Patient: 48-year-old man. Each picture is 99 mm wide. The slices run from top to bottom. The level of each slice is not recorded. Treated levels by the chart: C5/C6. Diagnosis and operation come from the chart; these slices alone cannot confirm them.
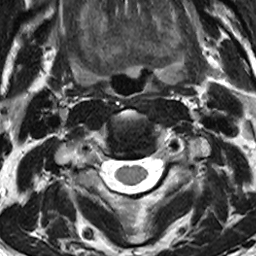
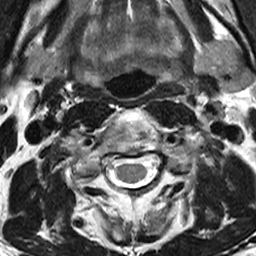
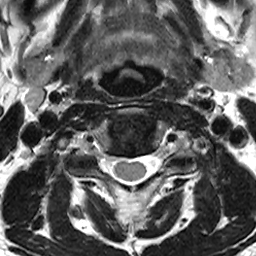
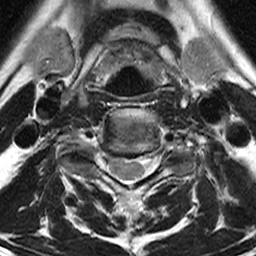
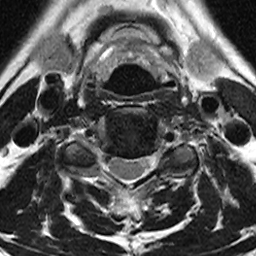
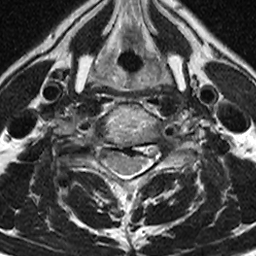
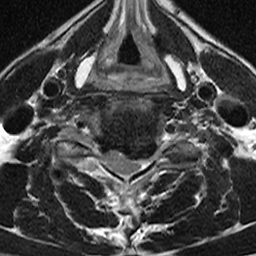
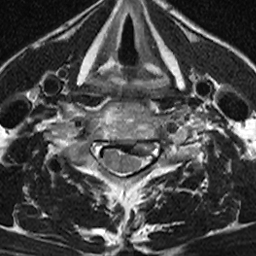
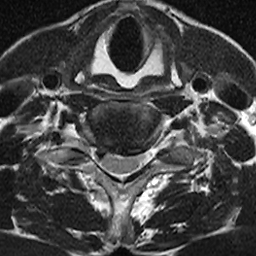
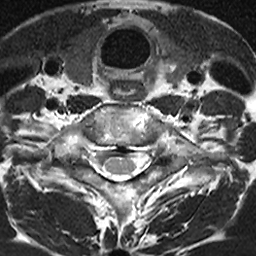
{"study": "axial T2-weighted MRI", "clinical_diagnosis": "spondylosis of the cervical spine", "operation": "ACDF"}